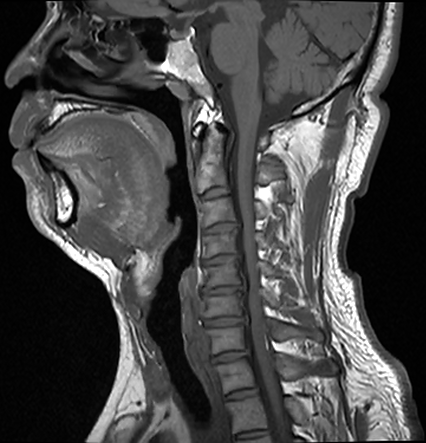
Image 1: sagittal T1-weighted MRI.
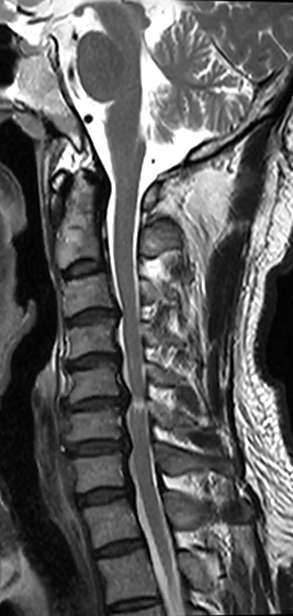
Image 2: sagittal T2 MRI.
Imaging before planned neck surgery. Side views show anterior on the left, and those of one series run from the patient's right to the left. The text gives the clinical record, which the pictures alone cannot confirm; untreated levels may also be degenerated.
- Clinical diagnosis: symptomatic cervical spondylosis.
- Two disc levels were treated: C5-6 and C6-7.
- The patient went on to anterior cervical discectomy and fusion (ACDF) at C5-6 and C6-7.